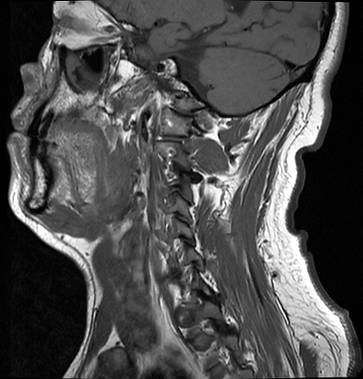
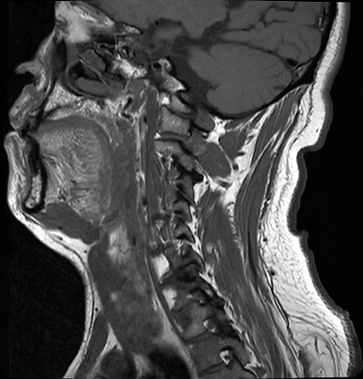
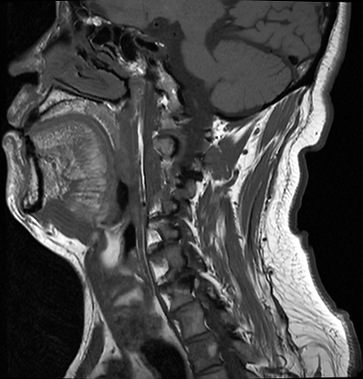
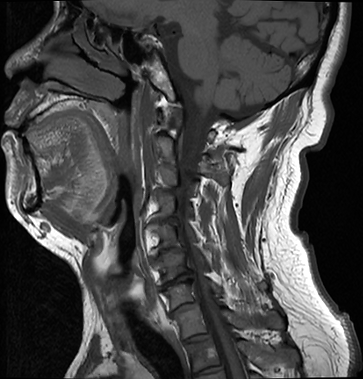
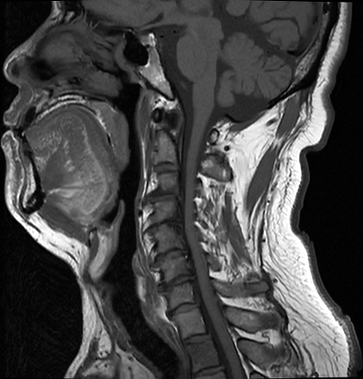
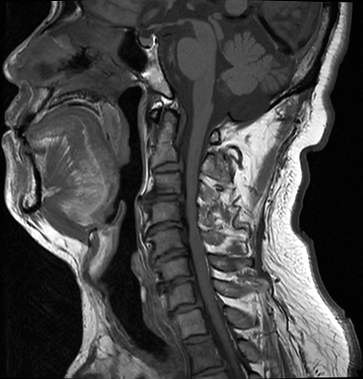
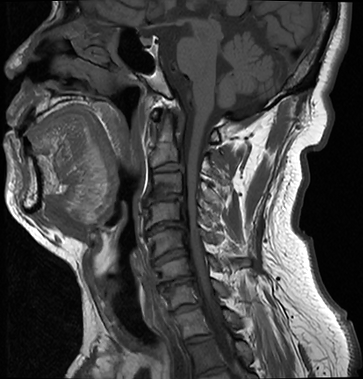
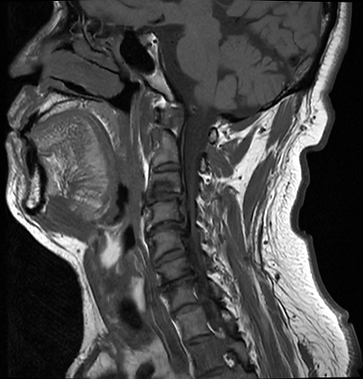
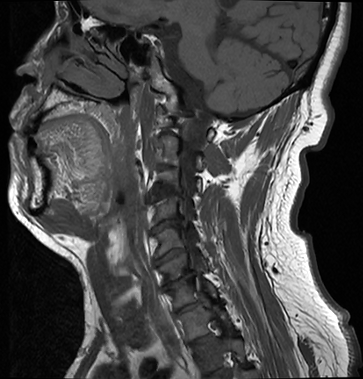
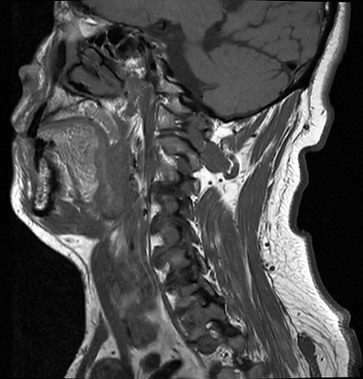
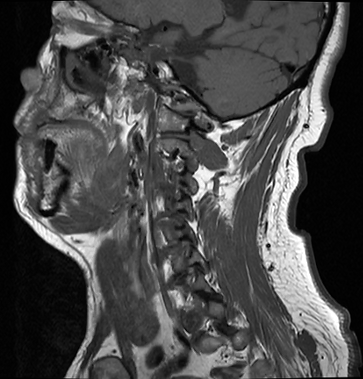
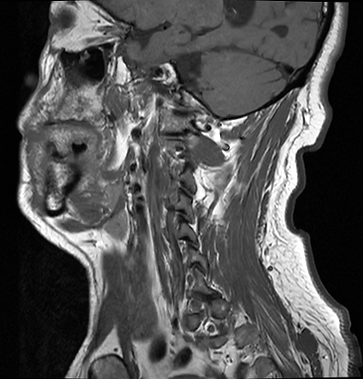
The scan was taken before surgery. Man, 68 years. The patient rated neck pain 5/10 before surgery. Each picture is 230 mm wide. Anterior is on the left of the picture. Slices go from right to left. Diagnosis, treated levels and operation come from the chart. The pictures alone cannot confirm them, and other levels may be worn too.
Study: This is a sagittal T1 MRI of the neck.
The clinical diagnosis was cervical spondylotic myeloradiculopathy. Surgery treated C4-5.